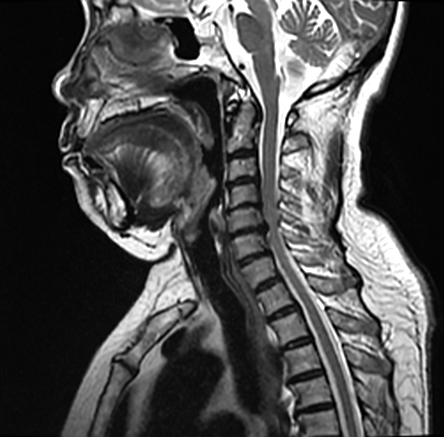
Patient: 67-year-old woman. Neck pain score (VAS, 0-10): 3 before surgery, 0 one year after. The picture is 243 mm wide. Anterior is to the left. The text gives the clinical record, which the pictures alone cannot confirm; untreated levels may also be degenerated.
- Cervical spine, sagittal T2-weighted MRI.
- The patient has cervical spondylosis with both myelopathy and radiculopathy.
- Surgery treated C4-C5 and C5-C6.